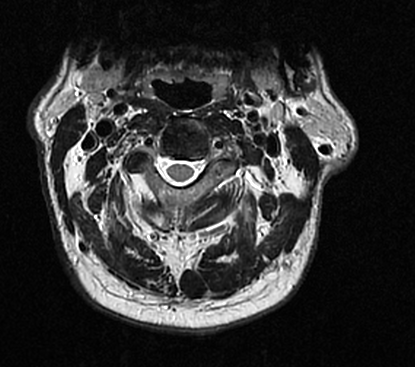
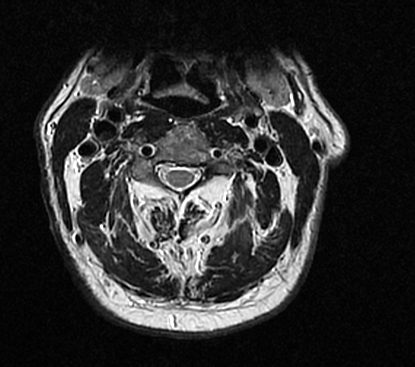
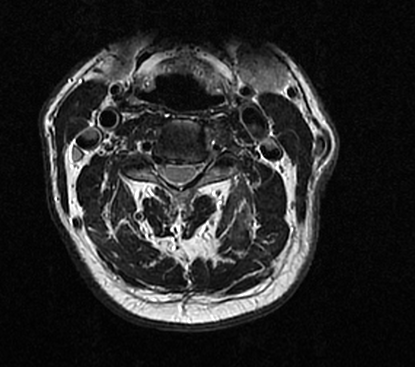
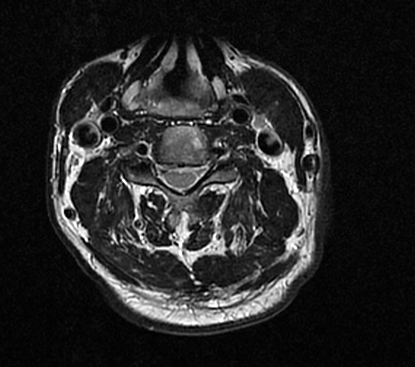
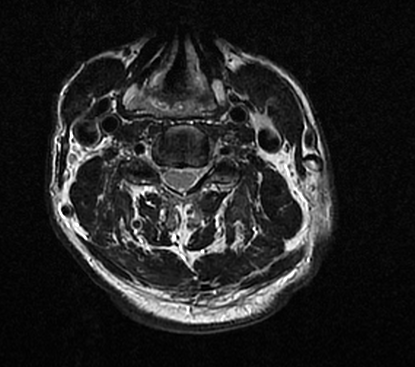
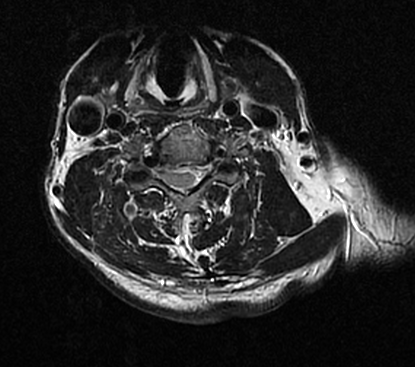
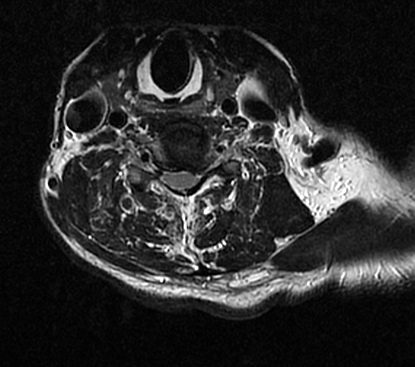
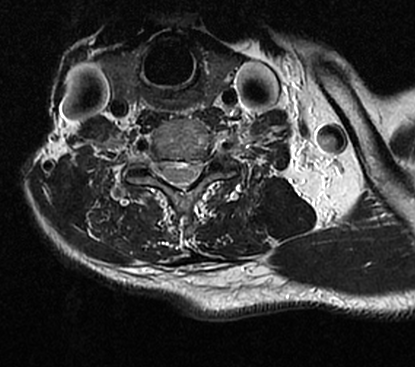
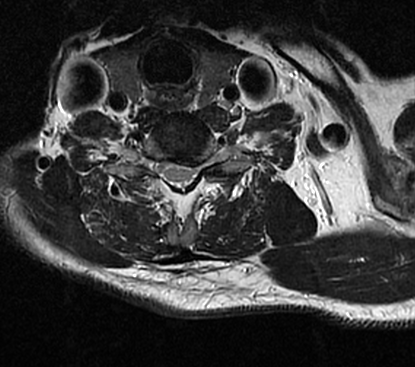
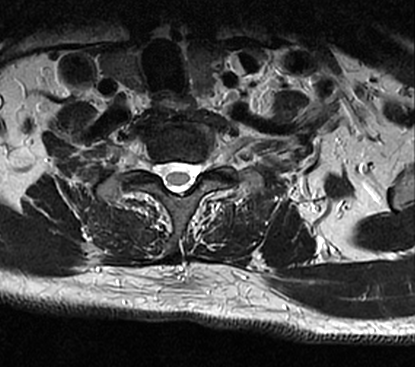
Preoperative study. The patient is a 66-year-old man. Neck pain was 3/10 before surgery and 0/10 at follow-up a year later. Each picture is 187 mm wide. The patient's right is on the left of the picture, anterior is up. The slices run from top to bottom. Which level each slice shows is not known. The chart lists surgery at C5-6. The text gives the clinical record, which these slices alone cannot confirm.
- T2-weighted MRI in the axial plane of the cervical spine.
- Clinical diagnosis: symptomatic cervical spondylosis.
- Surgery was anterior discectomy and fusion.